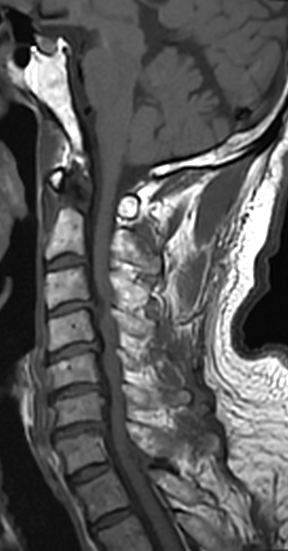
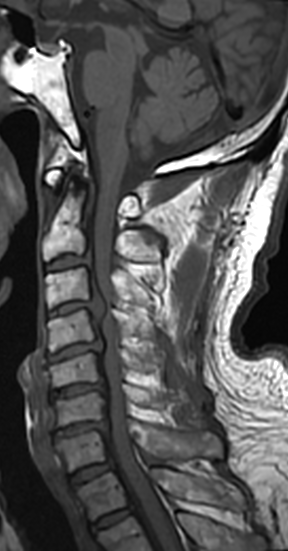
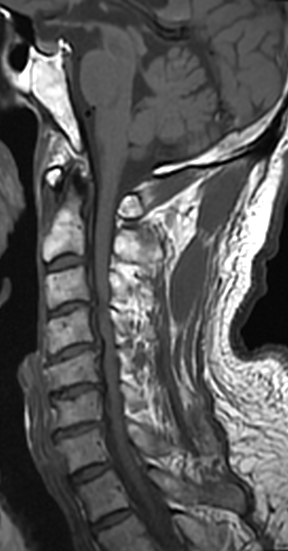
Images 1 to 3: T1-weighted MRI in the sagittal plane.
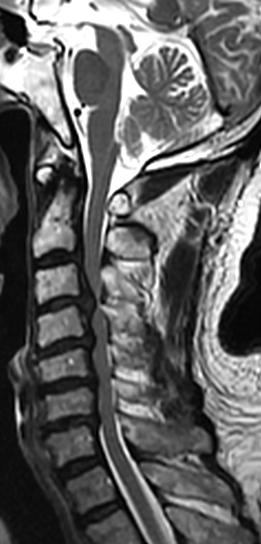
Image 4: sagittal T2 MRI.
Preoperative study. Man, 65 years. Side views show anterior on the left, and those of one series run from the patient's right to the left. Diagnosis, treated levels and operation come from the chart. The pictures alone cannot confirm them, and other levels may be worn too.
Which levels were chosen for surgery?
C4-5, C5-6 and C6-7.
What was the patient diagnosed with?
Mixed cervical spondylotic myelopathy and radiculopathy.
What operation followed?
The patient went on to anterior cervical corpectomy and fusion (ACCF) at C4-5, C5-6 and C6-7.